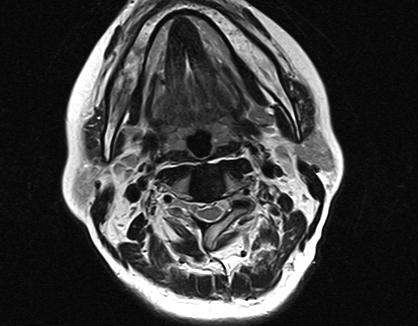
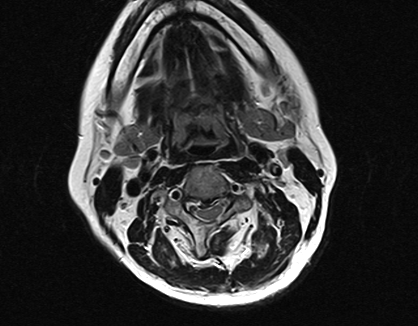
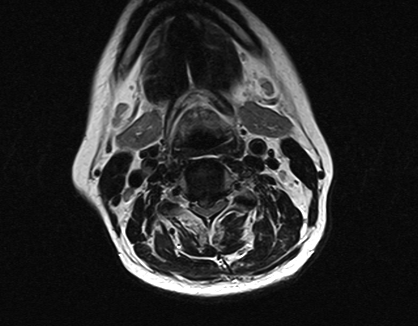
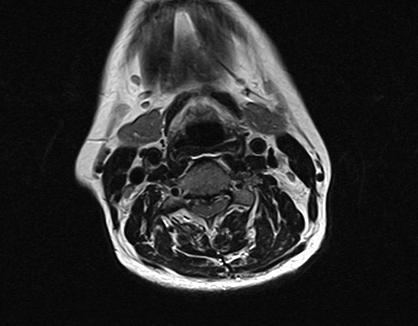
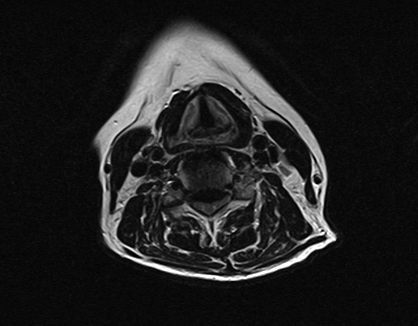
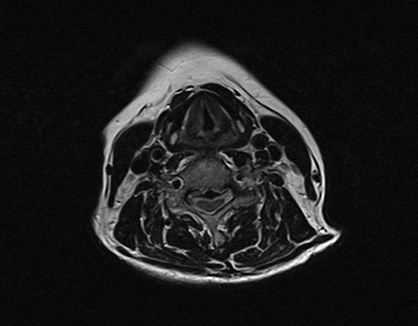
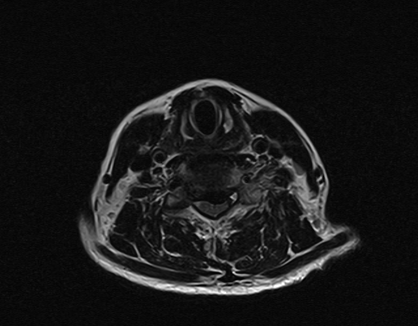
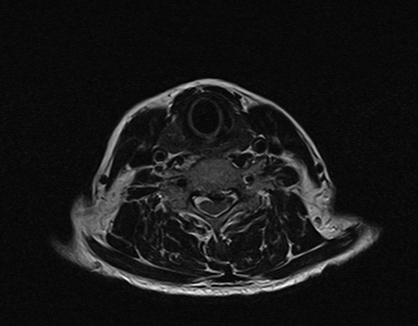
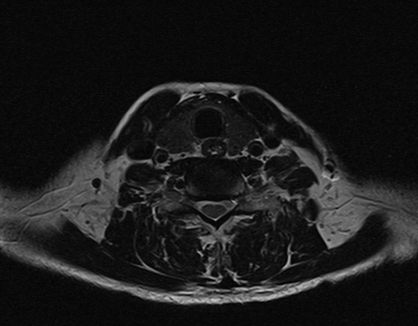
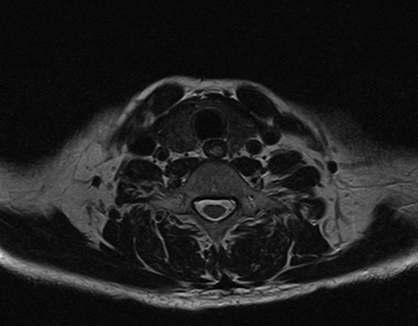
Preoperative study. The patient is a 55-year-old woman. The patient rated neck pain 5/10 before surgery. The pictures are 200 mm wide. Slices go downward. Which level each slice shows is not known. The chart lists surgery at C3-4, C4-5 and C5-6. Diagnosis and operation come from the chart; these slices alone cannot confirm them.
This is an axial T2-weighted MRI of the neck. The clinical diagnosis was spondylosis of the cervical spine.